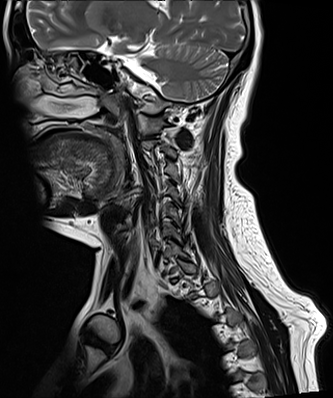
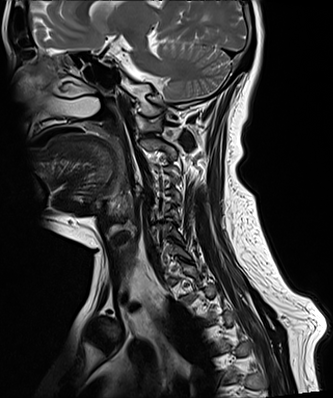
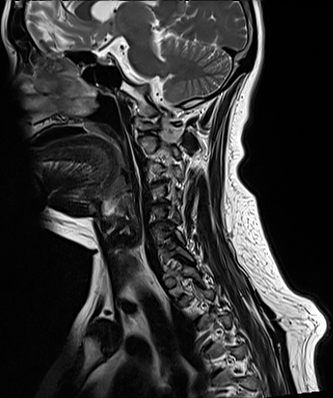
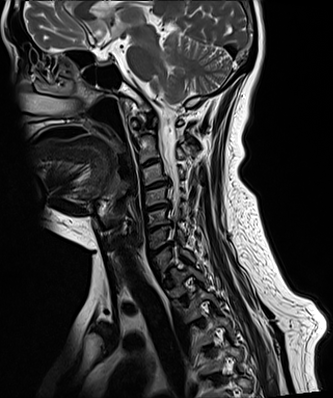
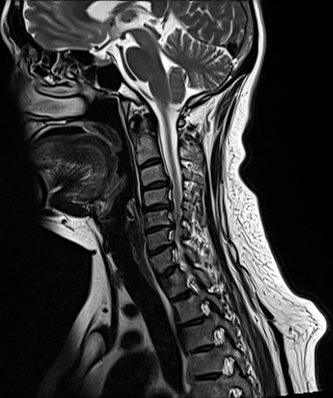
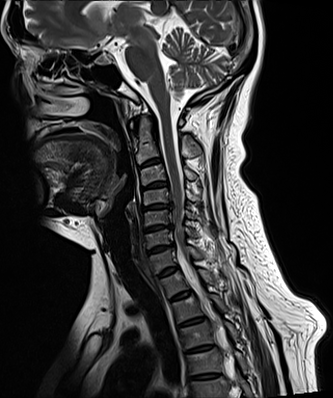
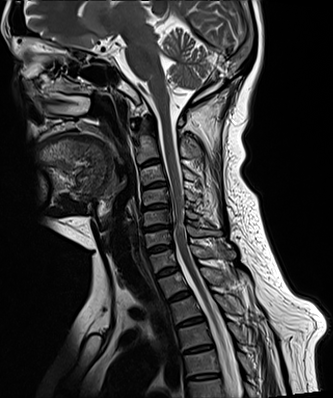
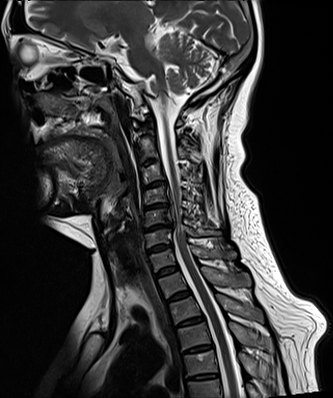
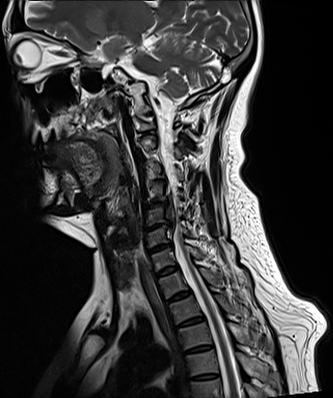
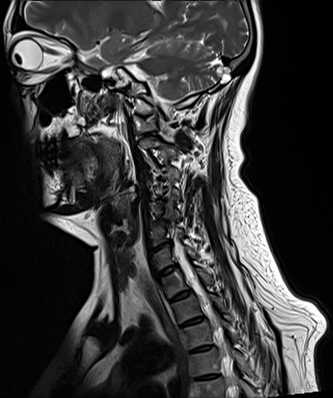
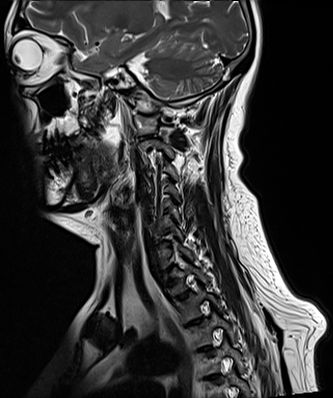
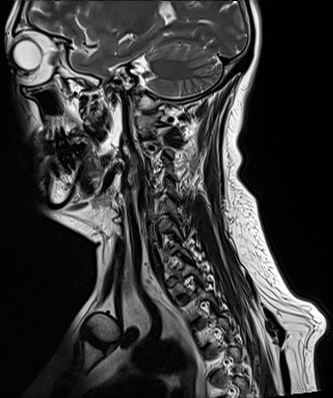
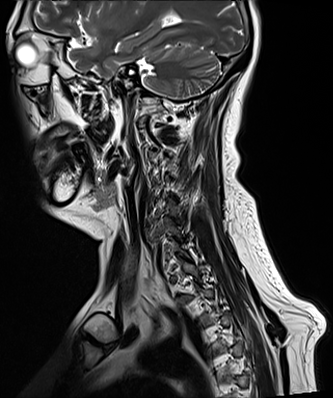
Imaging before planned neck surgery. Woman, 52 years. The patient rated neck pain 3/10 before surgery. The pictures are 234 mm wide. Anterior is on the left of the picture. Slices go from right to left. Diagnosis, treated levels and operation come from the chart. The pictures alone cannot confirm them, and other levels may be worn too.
Study: Cervical spine, sagittal T2 MRI.
The patient has spondylosis of the cervical spine. The levels chosen for surgery are C4-5 and C5-6.